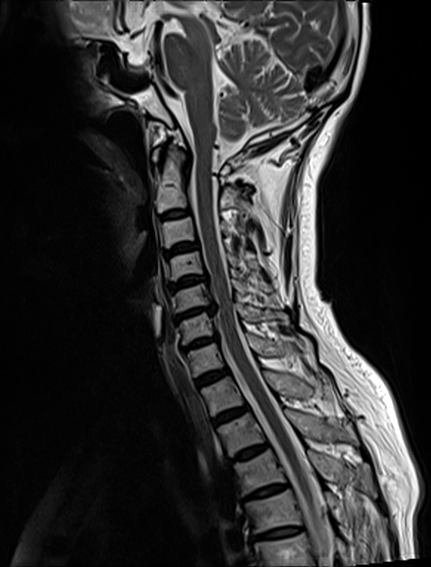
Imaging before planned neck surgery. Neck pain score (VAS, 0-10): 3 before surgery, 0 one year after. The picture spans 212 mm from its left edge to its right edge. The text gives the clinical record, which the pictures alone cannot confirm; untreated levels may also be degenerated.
- Sagittal T2 MRI of the cervical spine.
- Clinical diagnosis: cervical spondylosis.
- Surgery treated C4/C5, C5/C6 and C6/C7.
- Treatment: ACDF, C4/C5, C5/C6 and C6/C7.